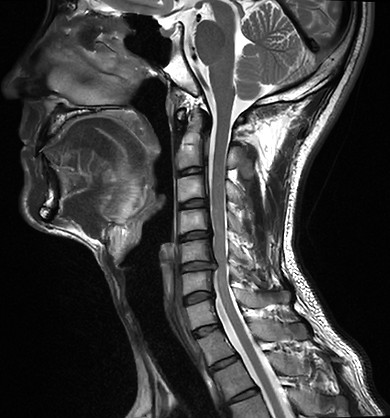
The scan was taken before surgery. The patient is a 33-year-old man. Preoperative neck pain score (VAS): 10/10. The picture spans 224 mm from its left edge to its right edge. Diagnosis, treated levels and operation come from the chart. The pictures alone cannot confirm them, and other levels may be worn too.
Cervical spine, sagittal T2-weighted MRI. The clinical diagnosis was cervical spondylosis. The level chosen for surgery is C5-6.